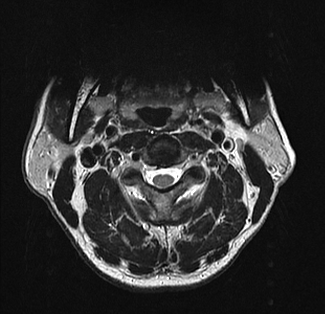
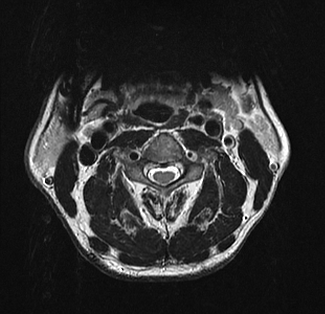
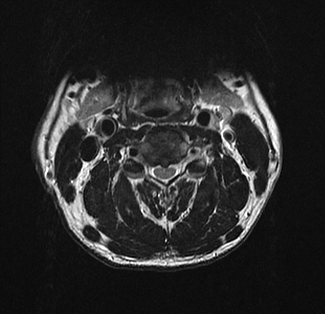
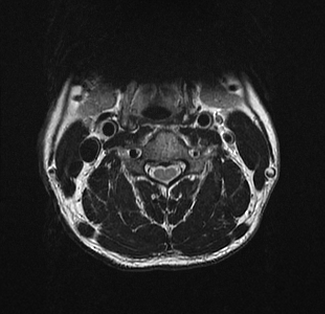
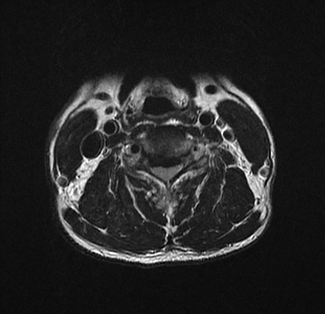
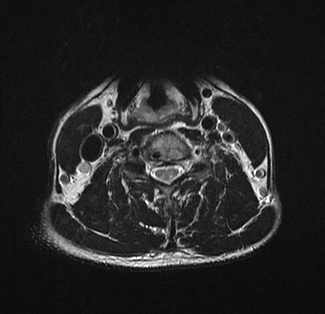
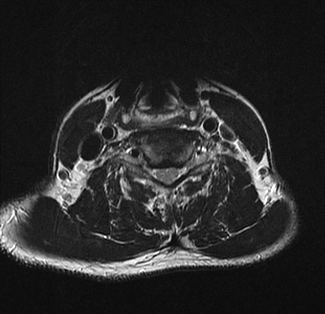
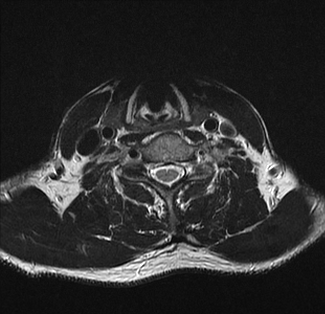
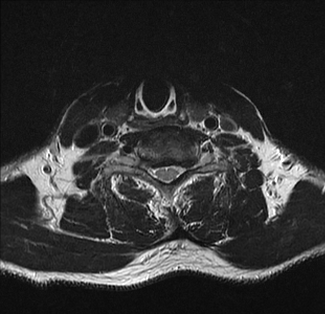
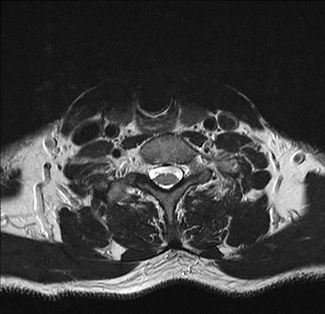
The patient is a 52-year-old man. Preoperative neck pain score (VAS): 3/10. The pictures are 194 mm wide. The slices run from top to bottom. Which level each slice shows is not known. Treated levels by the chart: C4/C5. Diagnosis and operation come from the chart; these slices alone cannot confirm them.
This is a T2-weighted MRI in the axial plane of the neck. The patient has cervical spondylosis. Treatment: anterior discectomy and fusion.